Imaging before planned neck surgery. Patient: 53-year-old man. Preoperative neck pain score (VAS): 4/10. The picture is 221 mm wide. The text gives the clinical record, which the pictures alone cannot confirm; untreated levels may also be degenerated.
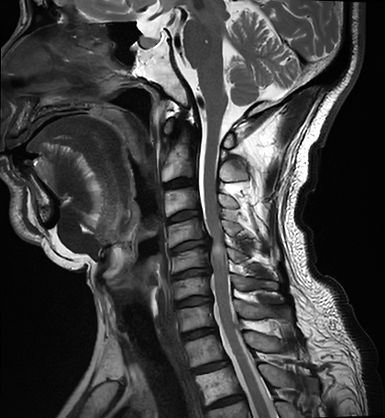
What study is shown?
Cervical spine, sagittal T2 MRI.
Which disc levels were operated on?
C4-C5 and C5-C6.
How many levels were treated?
Two levels.
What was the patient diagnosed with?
Mixed cervical spondylotic myelopathy and radiculopathy.
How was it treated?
The patient went on to ACCF of C5, which treats C4-C5 and C5-C6.